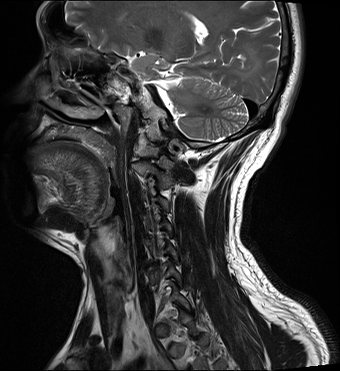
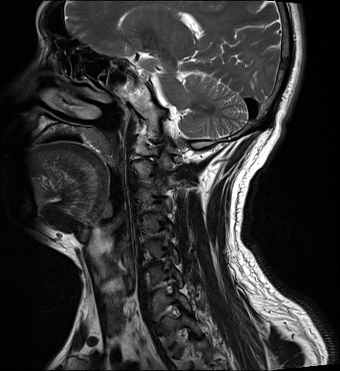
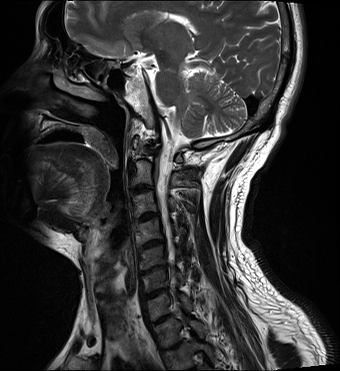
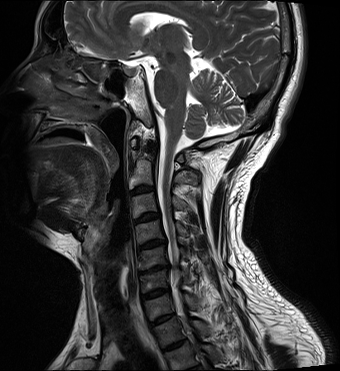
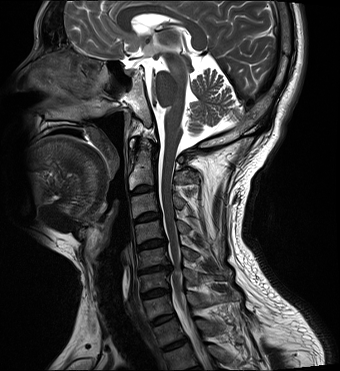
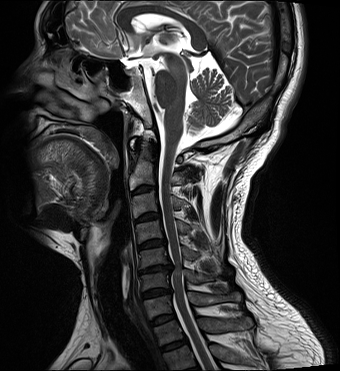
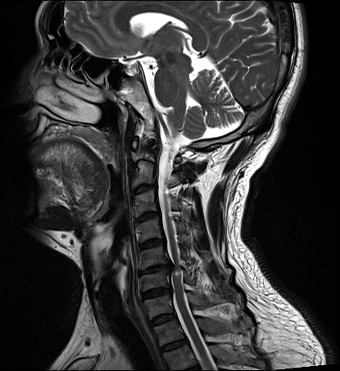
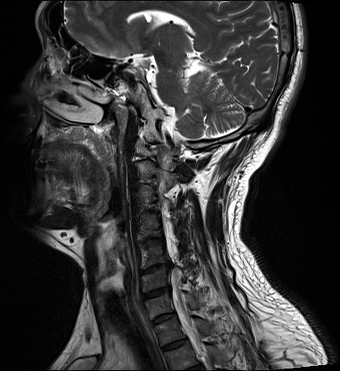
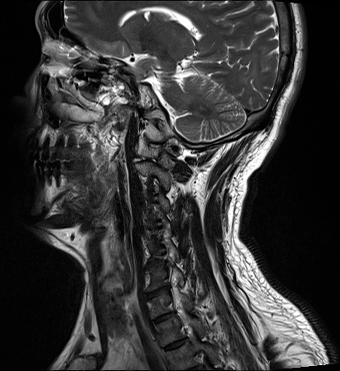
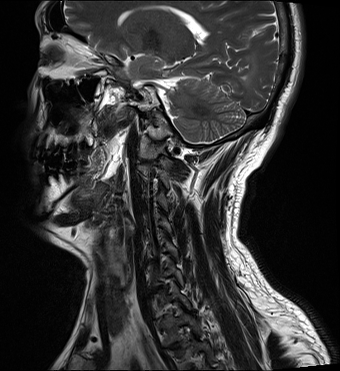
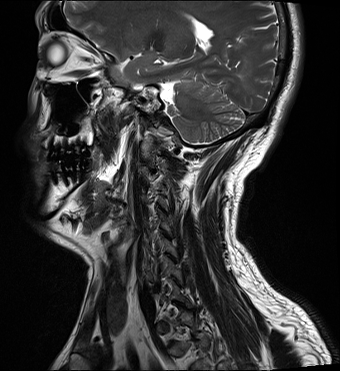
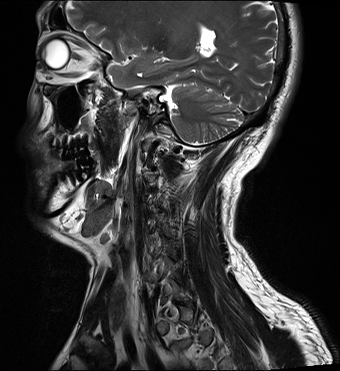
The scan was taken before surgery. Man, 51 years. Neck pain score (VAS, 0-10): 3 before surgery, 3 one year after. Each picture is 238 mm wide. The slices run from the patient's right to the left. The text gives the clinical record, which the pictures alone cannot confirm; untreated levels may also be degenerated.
- T2-weighted MRI in the sagittal plane of the cervical spine.
- The clinical diagnosis was symptomatic cervical spondylosis.
- The level chosen for surgery is C5-6.
- Treatment: anterior cervical discectomy and fusion (ACDF), C5-6.